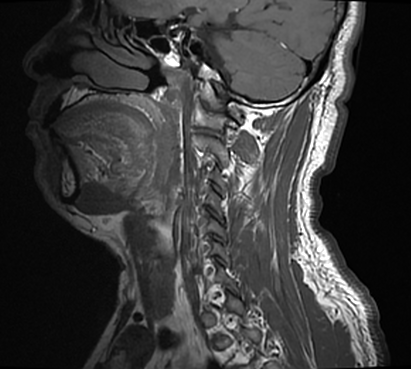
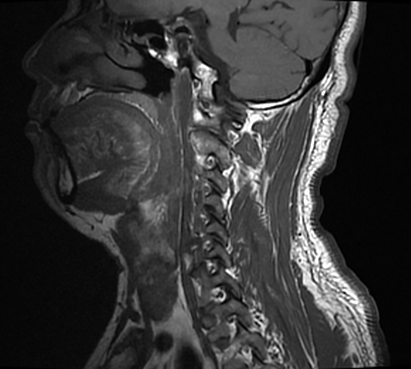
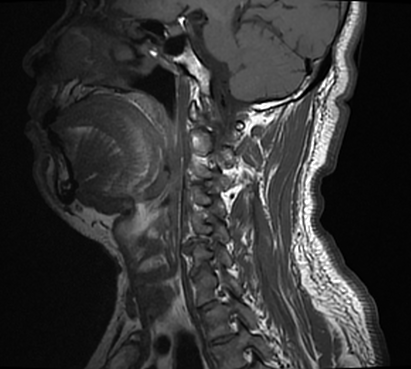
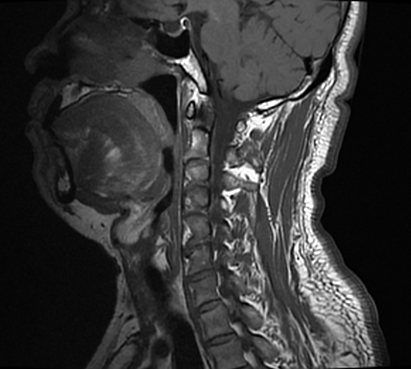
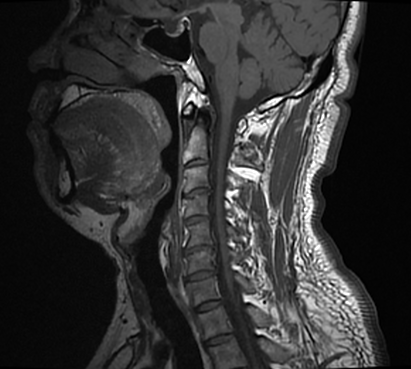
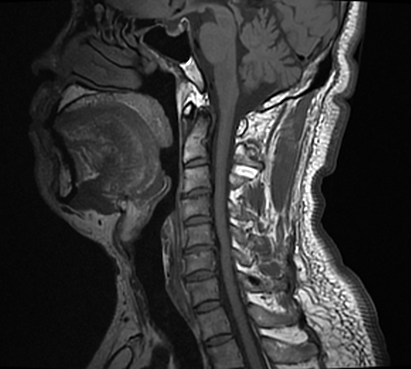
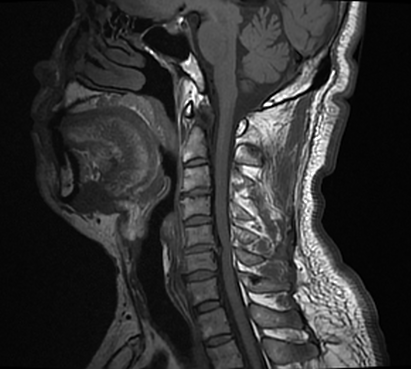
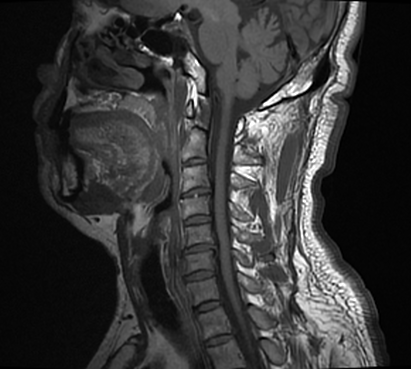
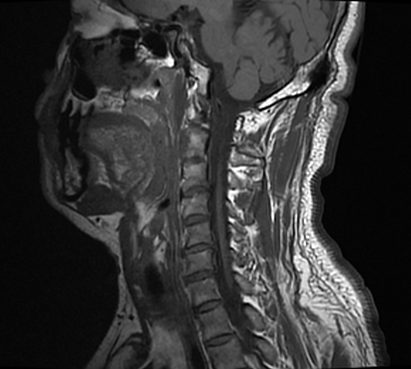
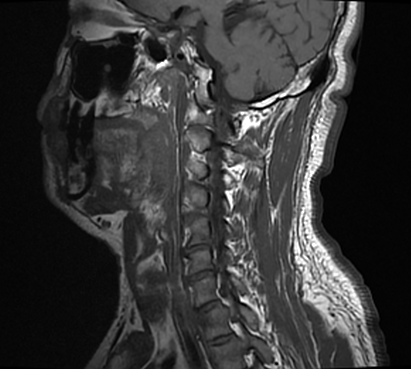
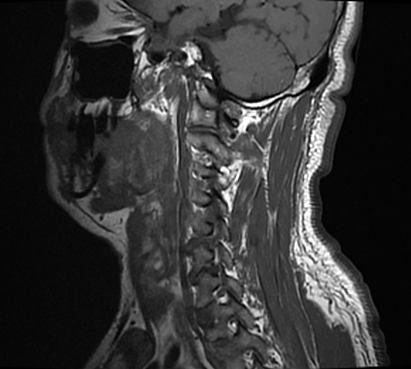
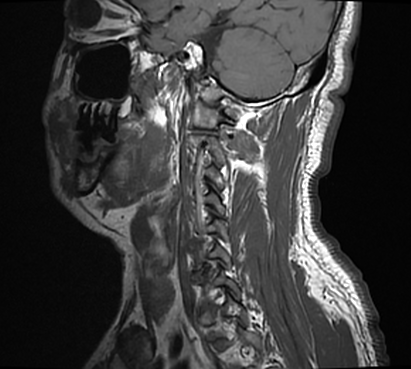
Images 1 to 12: sagittal T1-weighted MRI.
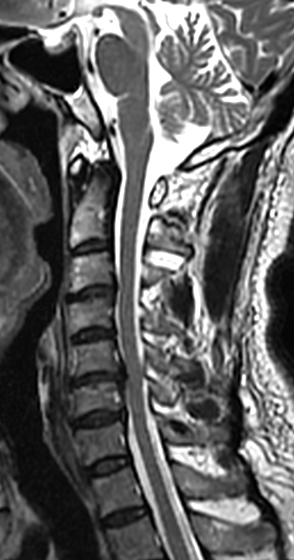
Image 13: T2-weighted MRI in the sagittal plane.
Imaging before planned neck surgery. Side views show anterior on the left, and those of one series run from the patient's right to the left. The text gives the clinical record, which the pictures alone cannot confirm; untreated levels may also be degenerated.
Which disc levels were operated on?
C5-6.
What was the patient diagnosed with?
Cervical spondylosis.
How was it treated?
The patient went on to anterior cervical discectomy and fusion (ACDF) at C5-6.